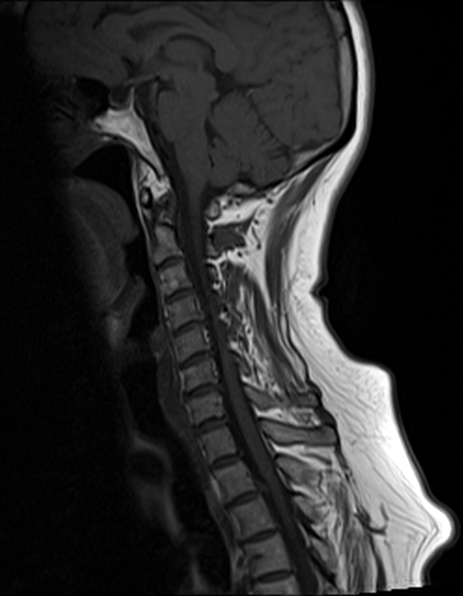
Image 1: T1-weighted MRI in the sagittal plane.
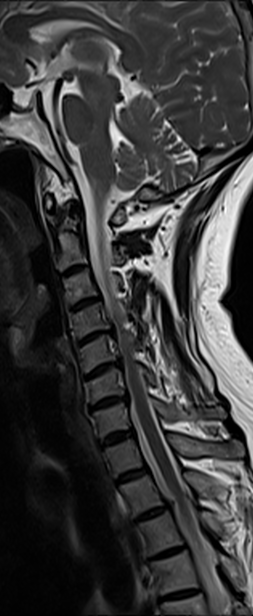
Image 2: sagittal T2 MRI.
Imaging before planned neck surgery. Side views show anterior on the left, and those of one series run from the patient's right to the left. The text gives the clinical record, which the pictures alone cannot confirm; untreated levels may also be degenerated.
The patient has cervical spondylosis. Surgery treated C4-5 and C5-6. Surgery was anterior discectomy and fusion at C4-5 and C5-6.